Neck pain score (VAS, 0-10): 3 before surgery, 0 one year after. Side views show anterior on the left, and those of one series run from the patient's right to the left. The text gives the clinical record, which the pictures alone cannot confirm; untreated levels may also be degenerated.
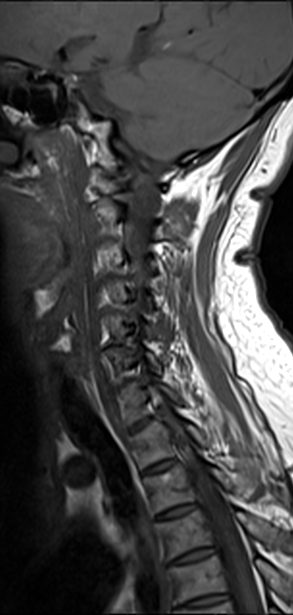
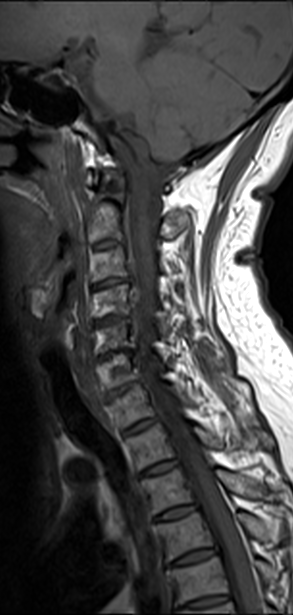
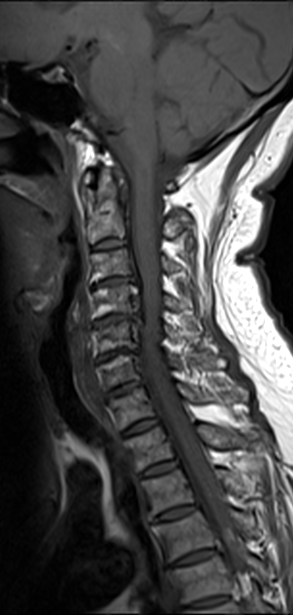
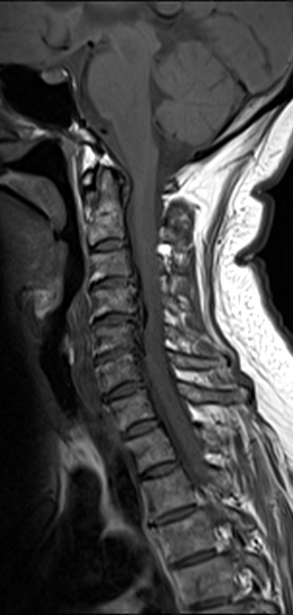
Images 1 to 4: T1-weighted MRI in the sagittal plane.
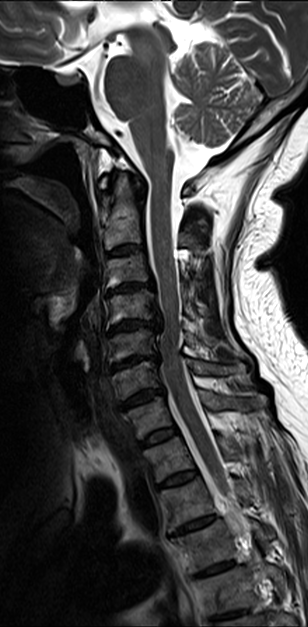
Image 5: sagittal T2-weighted MRI.
The patient has spondylosis of the cervical spine. Surgery treated C4-5 and C5-6. Treatment: anterior cervical corpectomy and fusion (ACCF) of C5 (C4-5 and C5-6).